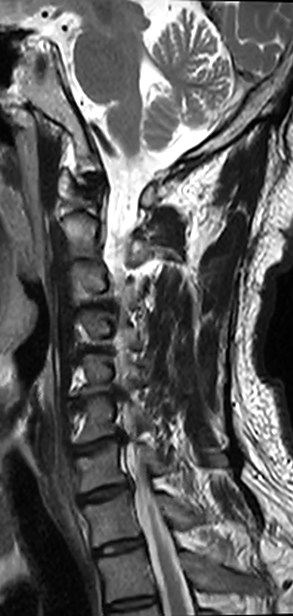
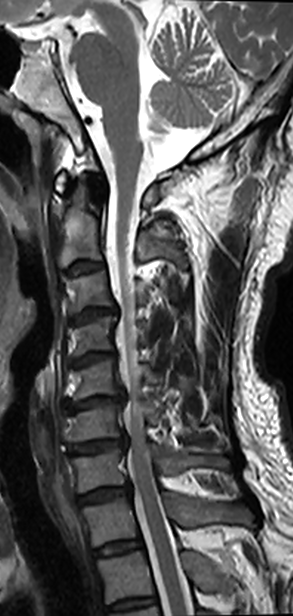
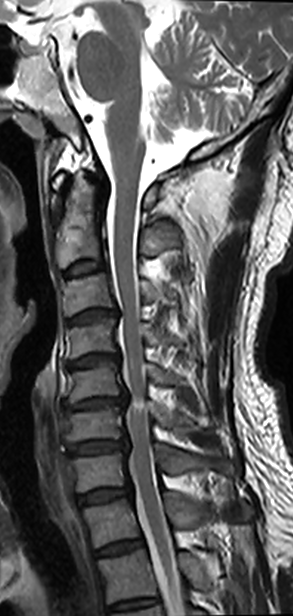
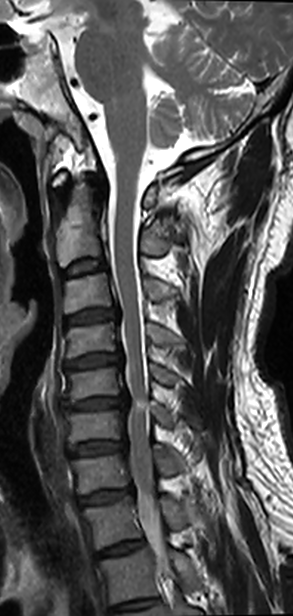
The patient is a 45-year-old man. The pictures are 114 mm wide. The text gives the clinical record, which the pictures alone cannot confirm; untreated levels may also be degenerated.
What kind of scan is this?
This is a sagittal T2-weighted MRI of the neck.
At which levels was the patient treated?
C5-6 and C6-7.
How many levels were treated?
Two levels.
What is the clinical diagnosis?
Symptomatic cervical spondylosis.
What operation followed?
Treatment: anterior discectomy and fusion, C5-6 and C6-7.